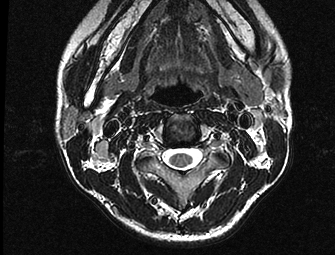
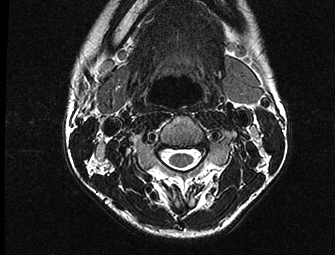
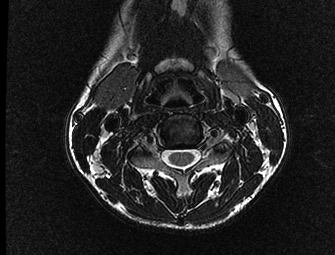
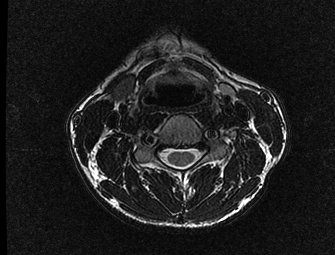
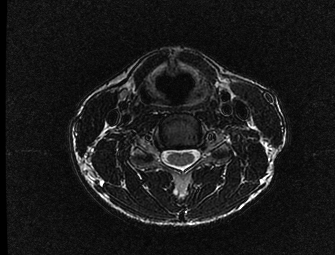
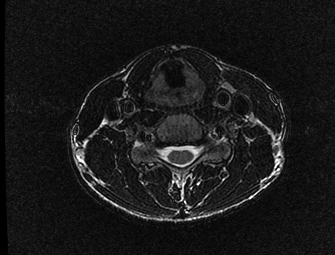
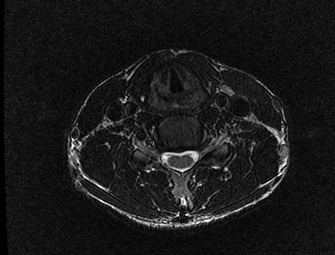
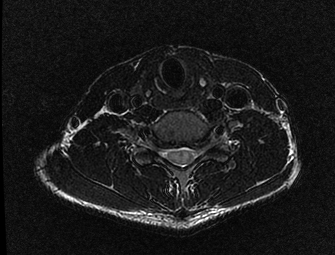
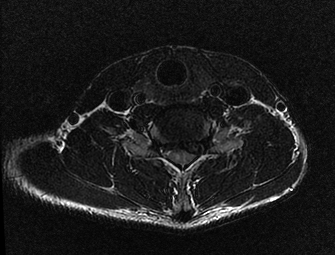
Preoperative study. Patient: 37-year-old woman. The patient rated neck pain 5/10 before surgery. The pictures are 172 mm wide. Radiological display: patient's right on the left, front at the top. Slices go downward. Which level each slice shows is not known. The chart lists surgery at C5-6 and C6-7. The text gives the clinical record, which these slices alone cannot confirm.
- Transverse T2 MRI of the cervical spine.
- Clinical diagnosis: spondylosis of the cervical spine.
- The patient went on to ACDF.